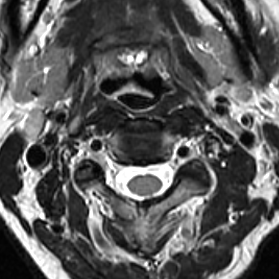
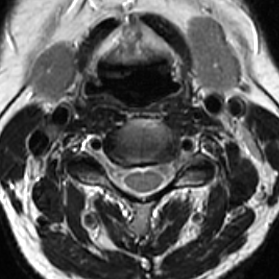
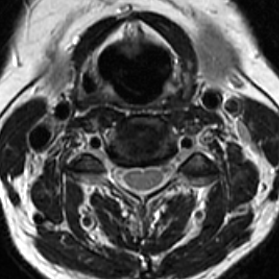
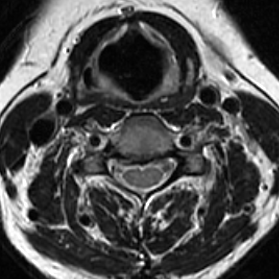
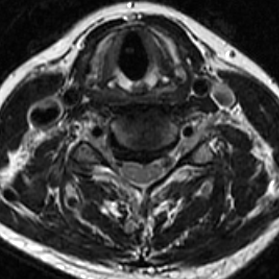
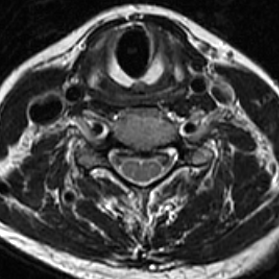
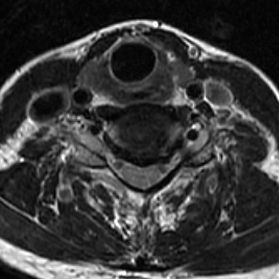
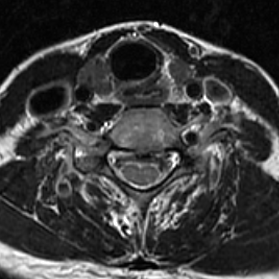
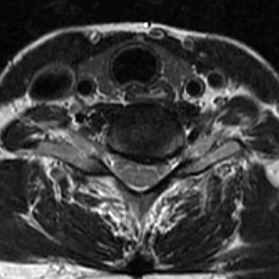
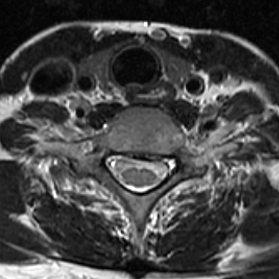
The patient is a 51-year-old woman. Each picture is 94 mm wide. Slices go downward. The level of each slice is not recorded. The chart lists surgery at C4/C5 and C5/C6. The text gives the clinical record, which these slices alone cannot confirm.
{"study": "axial T2-weighted MRI", "clinical_diagnosis": "symptomatic cervical spondylosis", "operation": "ACDF"}